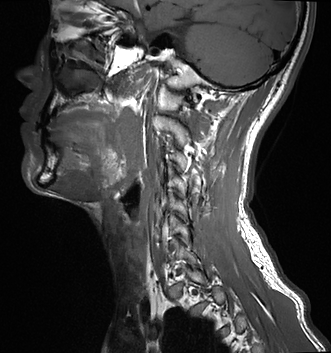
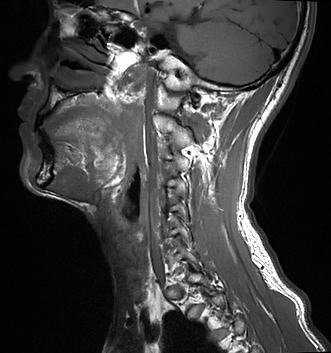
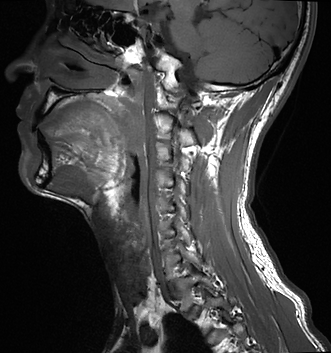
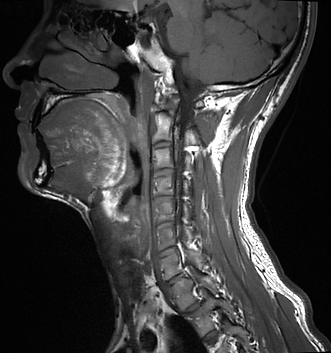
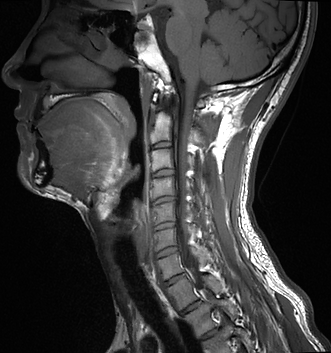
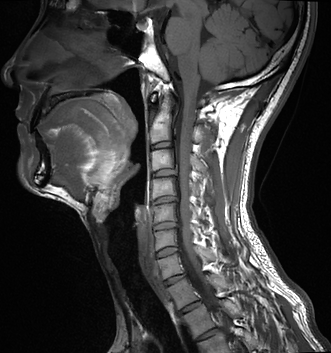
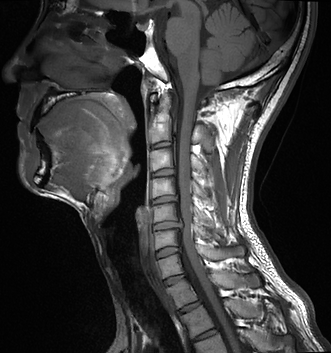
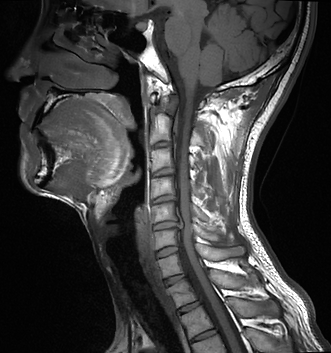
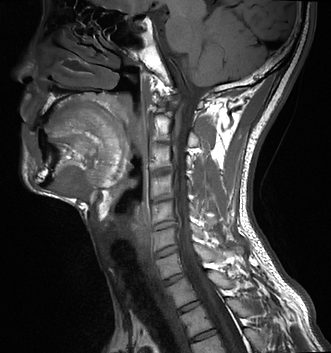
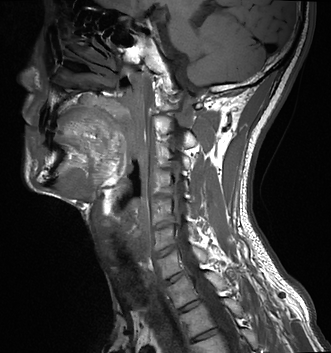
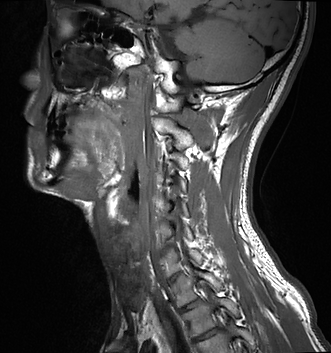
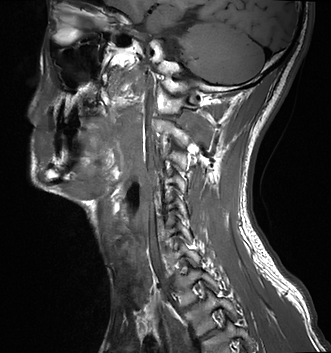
Images 1 to 12: sagittal T1 MRI.
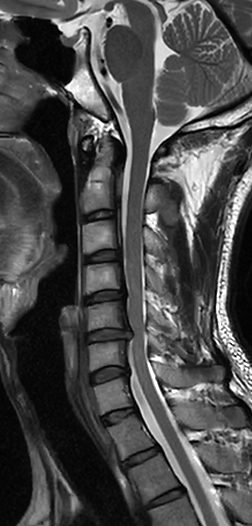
Image 13: sagittal T2-weighted MRI.
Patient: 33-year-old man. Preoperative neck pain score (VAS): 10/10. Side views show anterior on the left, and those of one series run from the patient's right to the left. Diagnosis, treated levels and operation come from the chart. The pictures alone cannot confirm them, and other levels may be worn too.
Diagnosis: cervical spondylosis. The treated level is C5/C6.